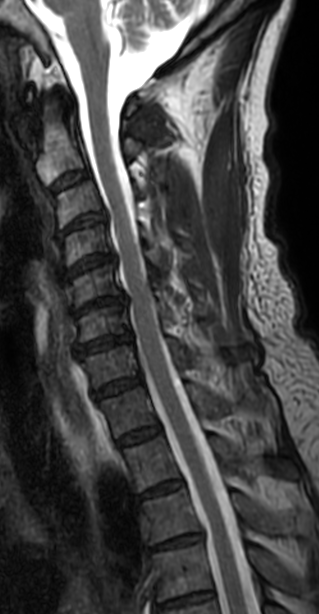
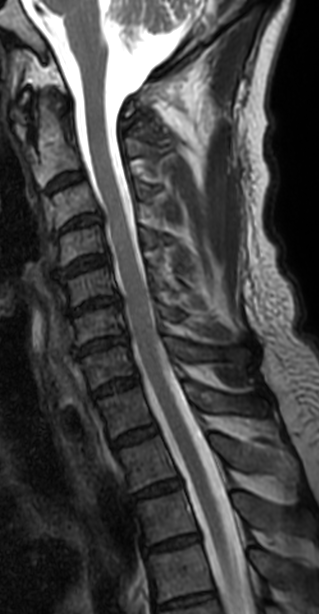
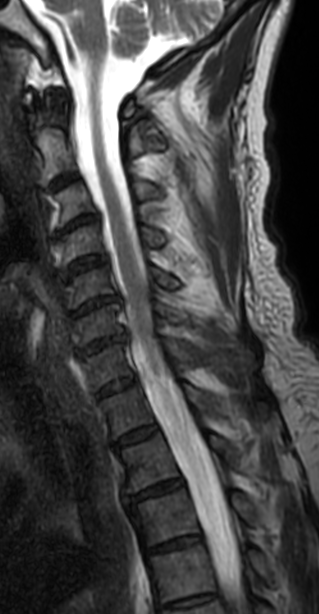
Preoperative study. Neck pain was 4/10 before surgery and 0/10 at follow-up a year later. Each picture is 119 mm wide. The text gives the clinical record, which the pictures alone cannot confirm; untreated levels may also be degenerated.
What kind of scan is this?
This is a sagittal T2 MRI of the neck.
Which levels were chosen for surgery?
C5-6 and C6-7.
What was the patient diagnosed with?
Spondylosis of the cervical spine.
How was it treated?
Treatment: anterior cervical discectomy and fusion, C5-6 and C6-7.